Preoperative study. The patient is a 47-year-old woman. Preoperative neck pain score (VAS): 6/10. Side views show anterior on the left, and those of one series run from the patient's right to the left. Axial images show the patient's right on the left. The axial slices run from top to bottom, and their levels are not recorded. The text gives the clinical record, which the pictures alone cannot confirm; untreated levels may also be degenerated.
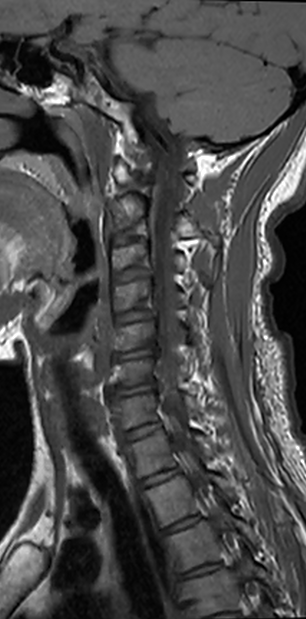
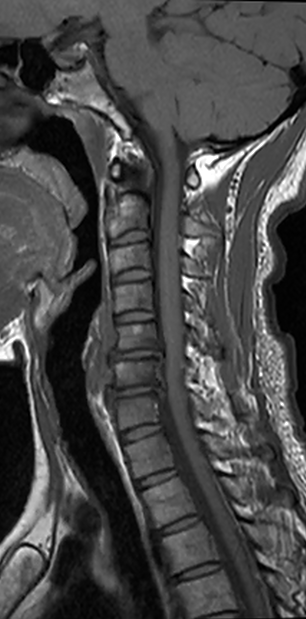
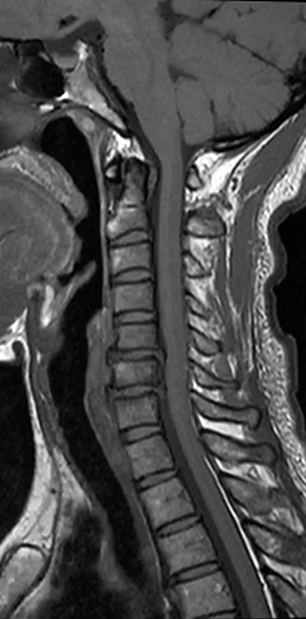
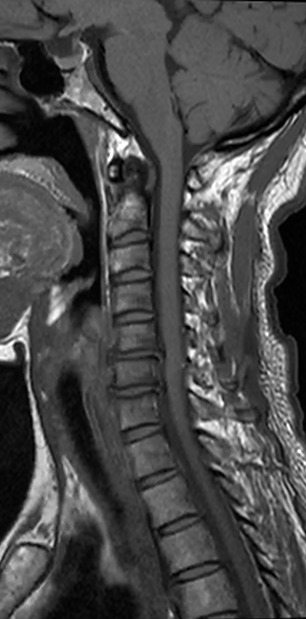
Images 1 to 4: sagittal T1 MRI.
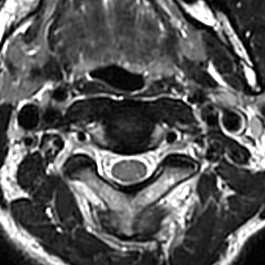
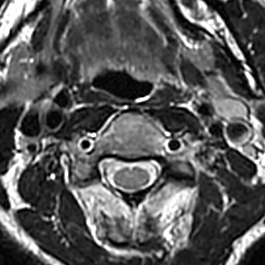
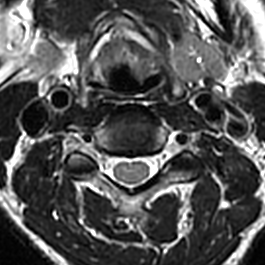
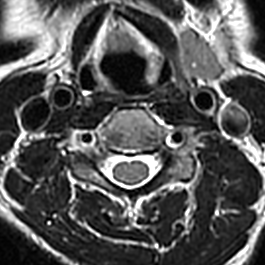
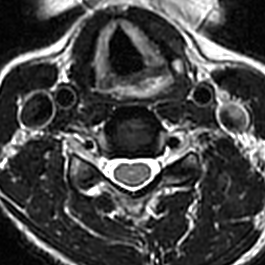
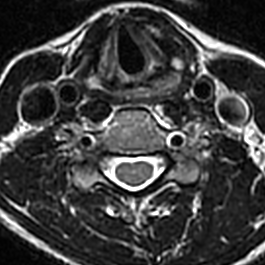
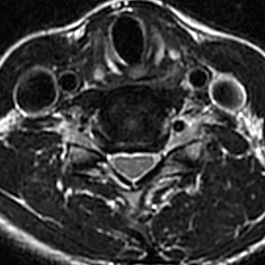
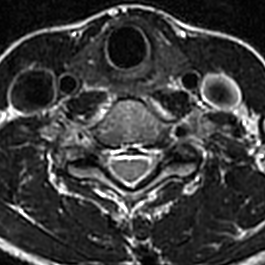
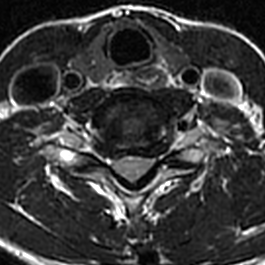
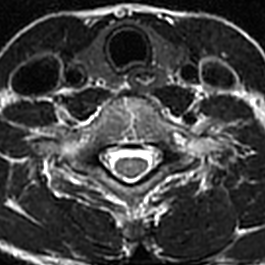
Images 5 to 14: transverse T2 MRI.
{"study": "cervical spine", "clinical_diagnosis": "symptomatic cervical spondylosis", "levels": ["C5-6", "C6-7"], "operation": "anterior discectomy and fusion"}